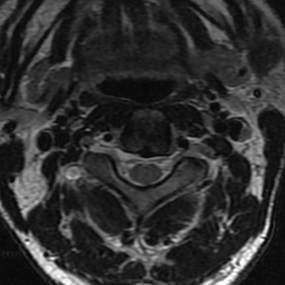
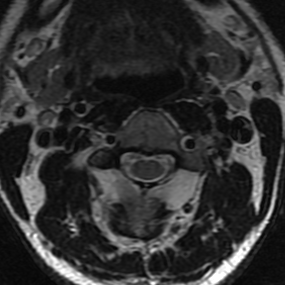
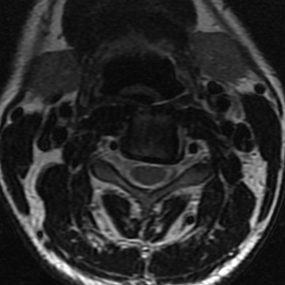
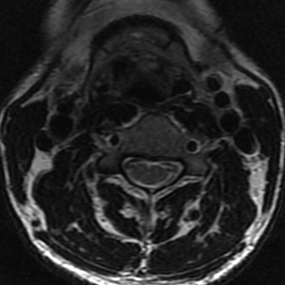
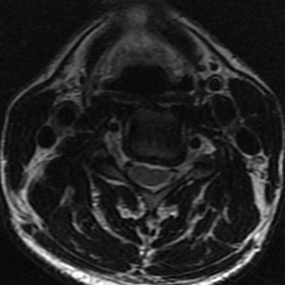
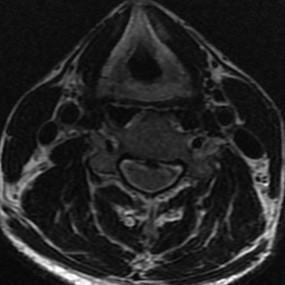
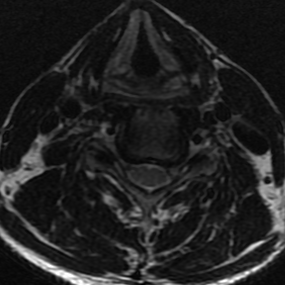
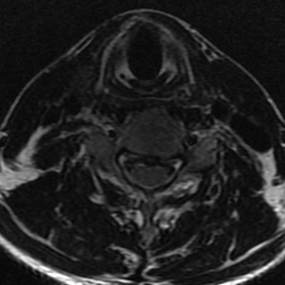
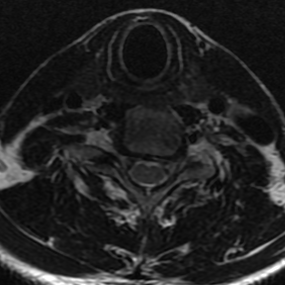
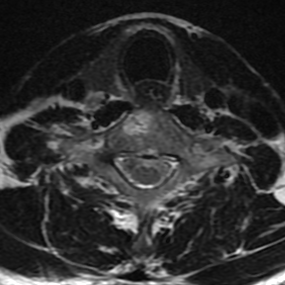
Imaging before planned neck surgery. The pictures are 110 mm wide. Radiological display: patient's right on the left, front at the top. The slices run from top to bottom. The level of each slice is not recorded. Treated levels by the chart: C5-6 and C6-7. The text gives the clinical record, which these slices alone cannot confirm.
Study: T2-weighted MRI in the axial plane of the cervical spine.
The patient has cervical spondylosis. Surgery was anterior cervical discectomy and fusion (ACDF).